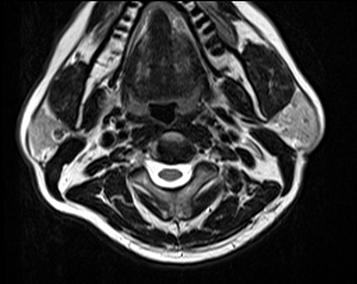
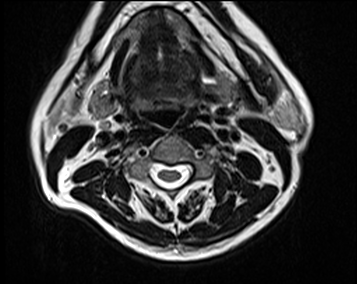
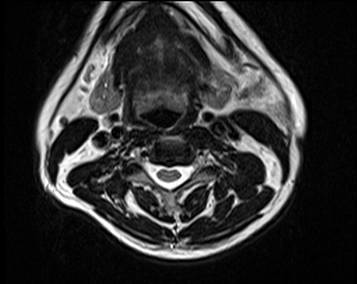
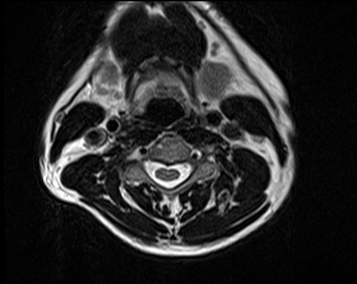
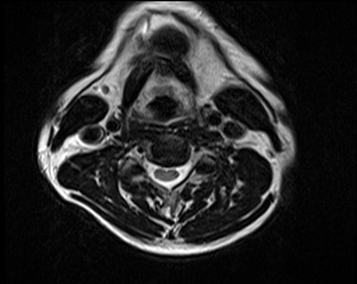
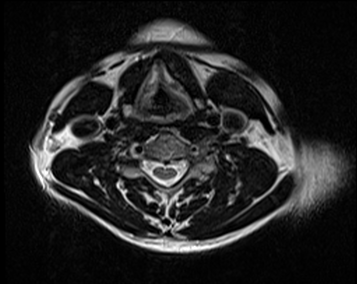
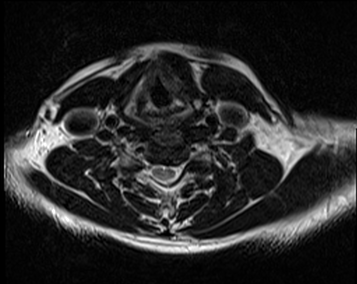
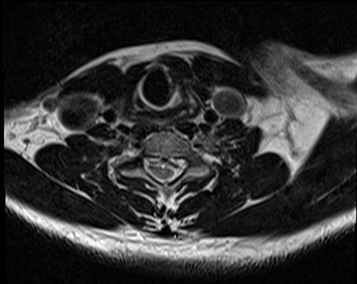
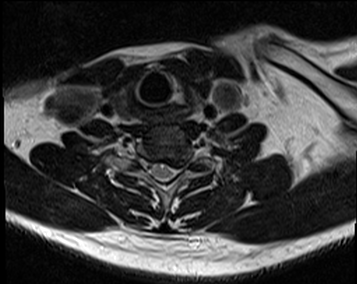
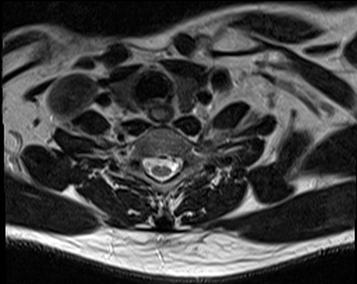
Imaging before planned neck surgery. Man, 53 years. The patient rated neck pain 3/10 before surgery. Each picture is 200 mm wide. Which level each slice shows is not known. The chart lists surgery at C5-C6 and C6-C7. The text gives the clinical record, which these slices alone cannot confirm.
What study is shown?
This is an axial T2-weighted MRI of the neck.
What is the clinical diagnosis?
Spondylosis of the cervical spine.
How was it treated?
Surgery was anterior discectomy and fusion.